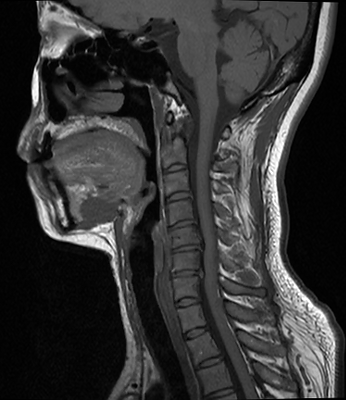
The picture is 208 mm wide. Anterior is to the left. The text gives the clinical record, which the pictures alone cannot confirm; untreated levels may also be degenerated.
- Cervical spine, sagittal T1-weighted MRI.
- The patient has cervical spondylosis.
- The levels chosen for surgery are C4-5, C5-6 and C6-7.
- The patient went on to anterior cervical discectomy and fusion (ACDF) at C4-5, C5-6 and C6-7.